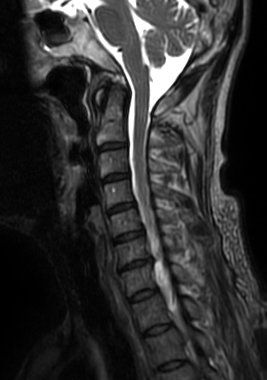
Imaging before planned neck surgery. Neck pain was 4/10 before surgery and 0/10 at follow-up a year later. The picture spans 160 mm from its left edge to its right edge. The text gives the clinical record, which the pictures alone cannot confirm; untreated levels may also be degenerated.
This is a T2-weighted MRI in the sagittal plane of the neck. The clinical diagnosis was symptomatic cervical spondylosis. The treated levels are C5/C6 and C6/C7. The patient went on to anterior discectomy and fusion at C5/C6 and C6/C7.